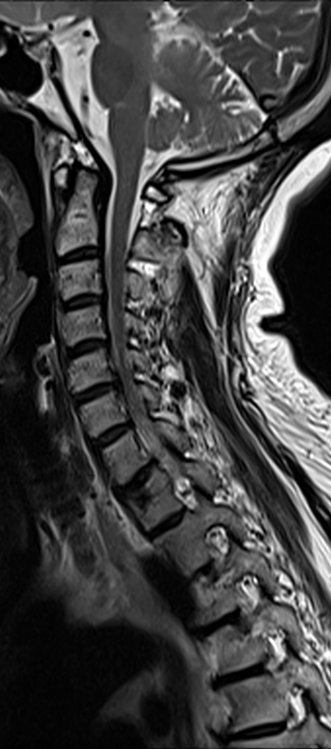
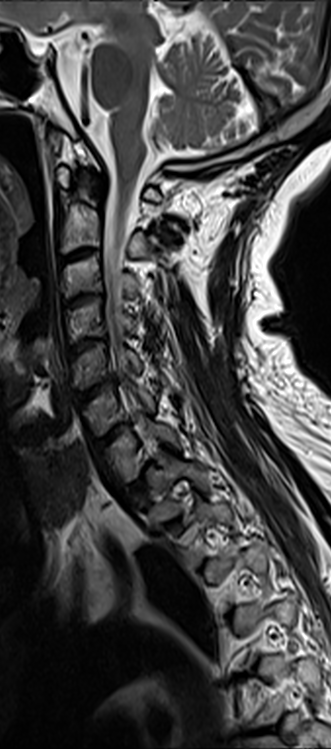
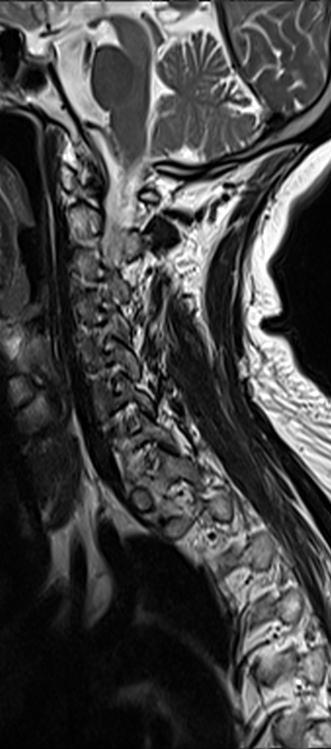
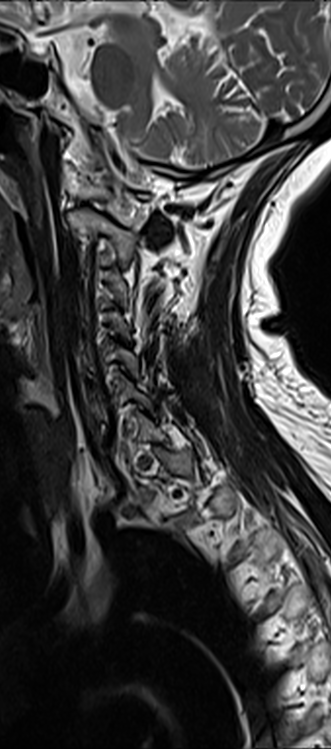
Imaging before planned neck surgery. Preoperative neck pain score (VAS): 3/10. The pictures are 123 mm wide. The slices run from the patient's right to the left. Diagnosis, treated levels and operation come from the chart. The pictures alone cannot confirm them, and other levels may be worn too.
{"study": "T2-weighted MRI in the sagittal plane", "clinical_diagnosis": "cervical spondylosis", "levels": ["C3-4", "C4-5", "C5-6", "C6-7"], "operation": "anterior cervical discectomy and fusion"}